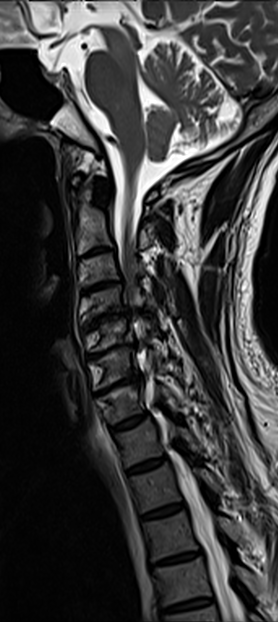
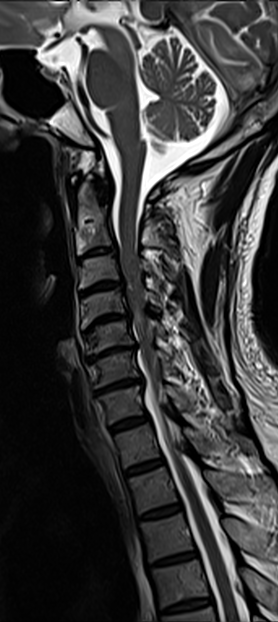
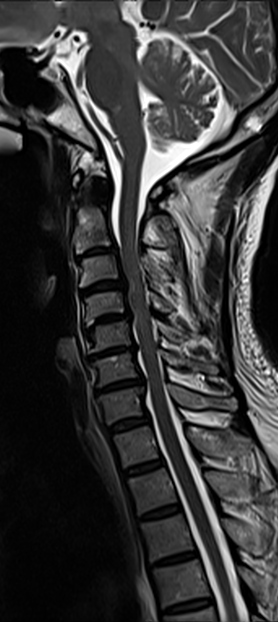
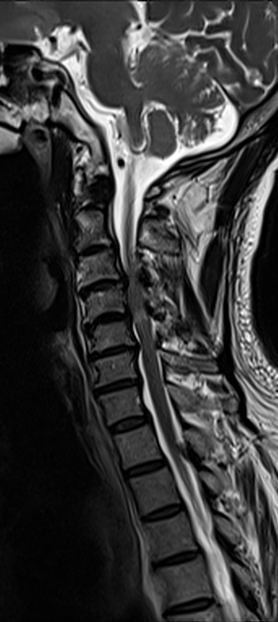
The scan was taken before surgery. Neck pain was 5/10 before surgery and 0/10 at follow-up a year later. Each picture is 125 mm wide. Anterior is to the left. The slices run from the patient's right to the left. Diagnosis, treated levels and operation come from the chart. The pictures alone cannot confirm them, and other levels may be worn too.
- Sagittal T2 MRI of the cervical spine.
- Clinical diagnosis: spondylosis of the cervical spine.
- The treated levels are C4-C5 and C5-C6.
- Treatment: combined ACDF and ACCF, C4-C5 and C5-C6.